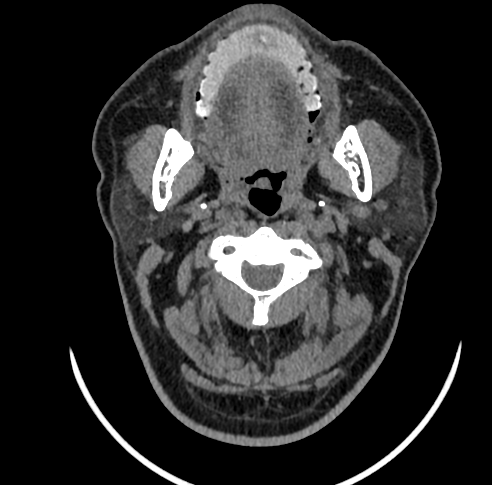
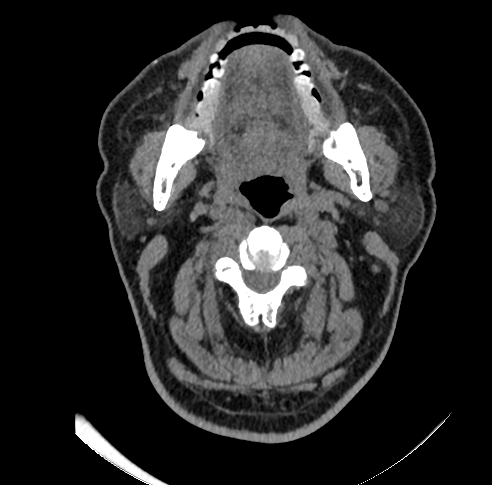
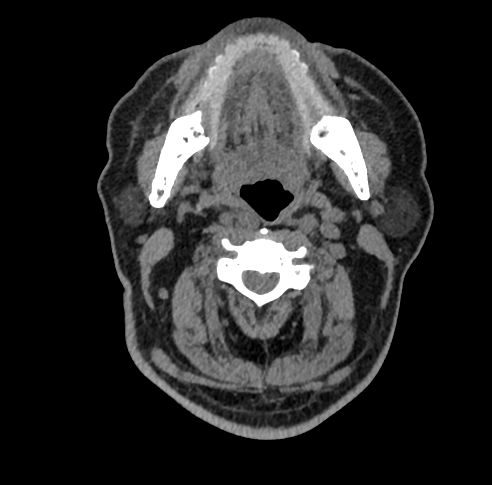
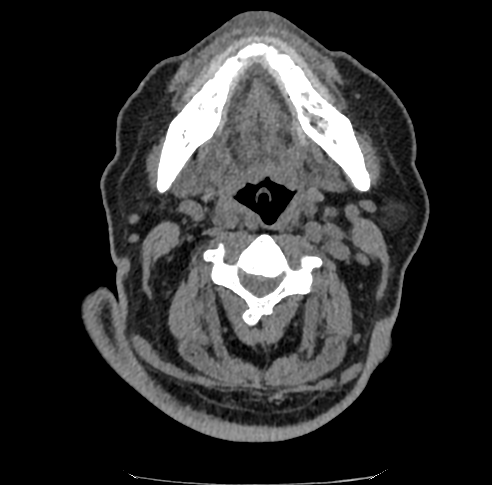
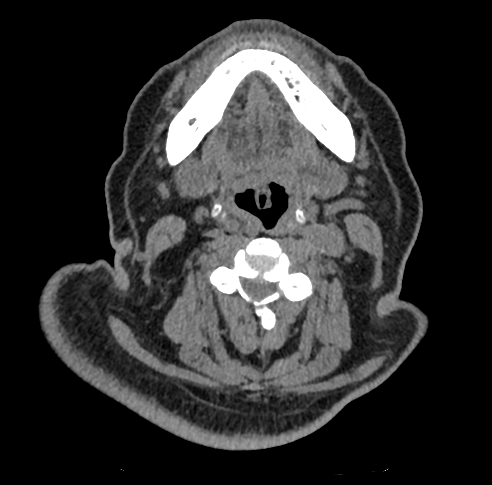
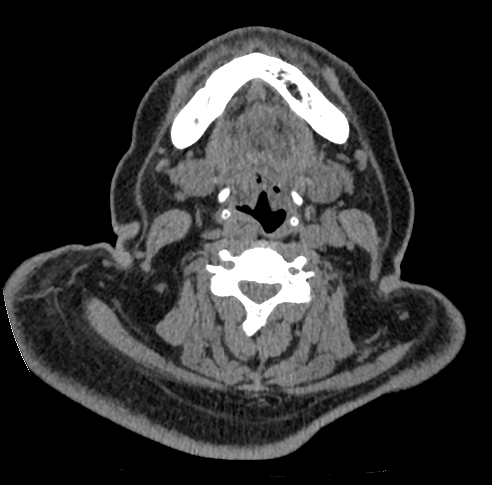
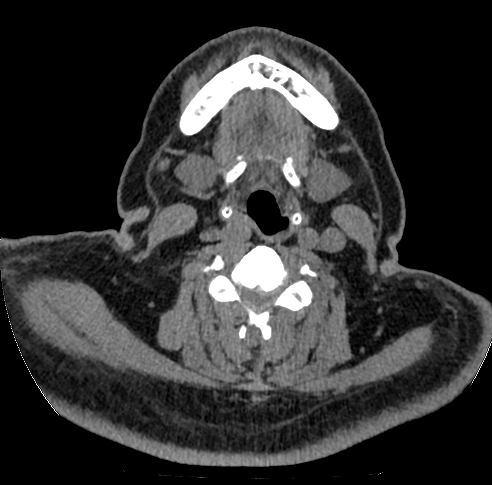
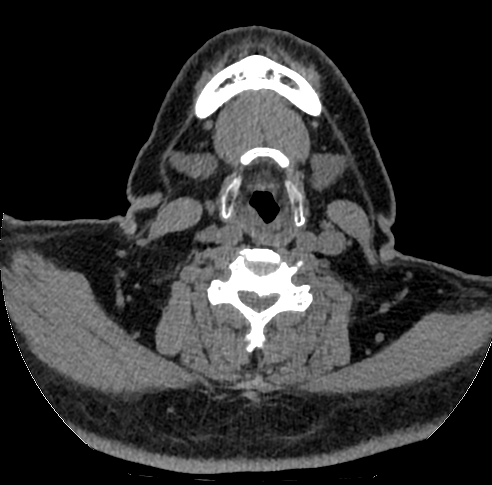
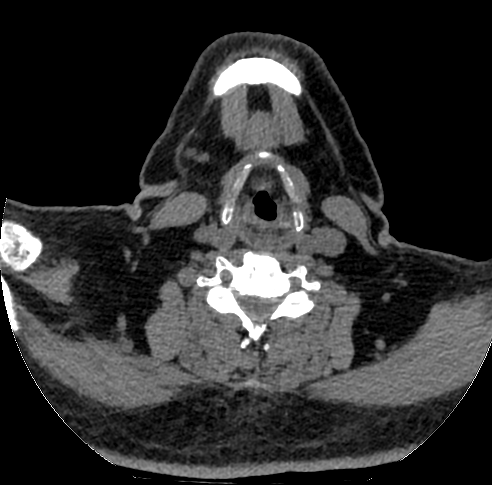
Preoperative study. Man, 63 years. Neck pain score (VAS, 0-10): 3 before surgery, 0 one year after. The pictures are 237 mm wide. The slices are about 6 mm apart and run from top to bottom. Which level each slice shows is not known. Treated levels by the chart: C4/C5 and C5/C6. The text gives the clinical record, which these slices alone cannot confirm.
Study: This is an axial CT of the neck.
The clinical diagnosis was spondylosis of the cervical spine. Surgery was anterior corpectomy and fusion.